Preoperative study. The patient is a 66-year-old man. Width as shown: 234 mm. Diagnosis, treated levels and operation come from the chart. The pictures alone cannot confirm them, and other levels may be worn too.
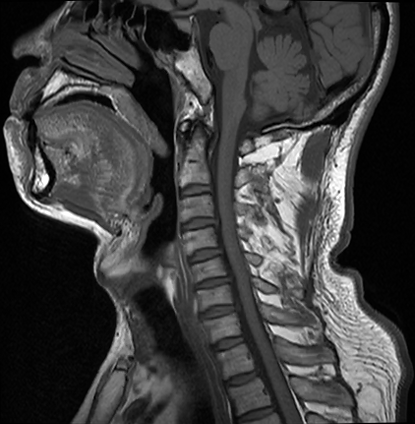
Cervical spine, T1-weighted MRI in the sagittal plane. Clinical diagnosis: cervical spondylosis. Surgery treated C5-6. The patient went on to anterior discectomy and fusion at C5-6.